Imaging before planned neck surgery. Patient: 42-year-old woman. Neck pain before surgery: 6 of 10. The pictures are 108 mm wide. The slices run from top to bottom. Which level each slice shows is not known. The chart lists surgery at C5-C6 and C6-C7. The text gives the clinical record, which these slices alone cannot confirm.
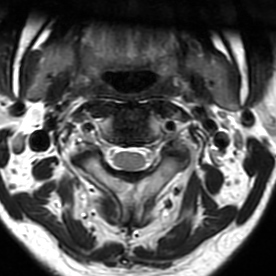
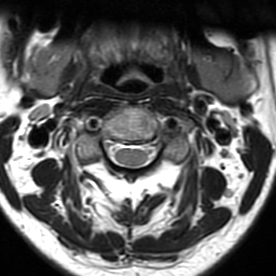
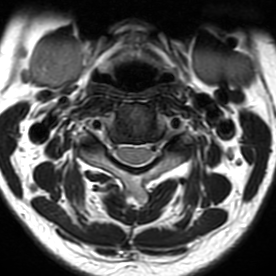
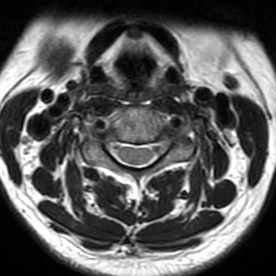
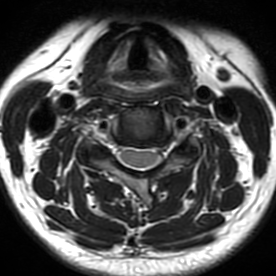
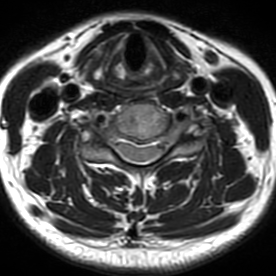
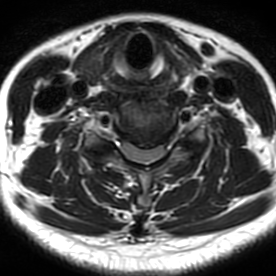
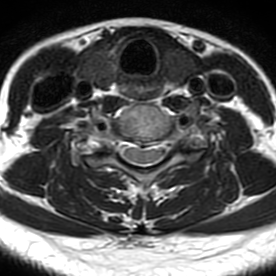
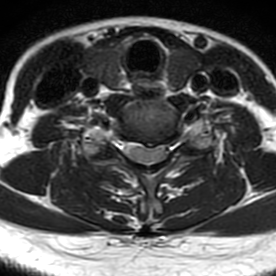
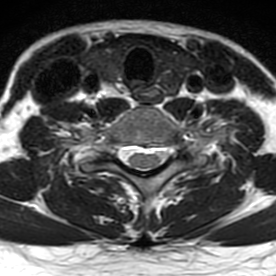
Cervical spine, axial T2-weighted MRI. Diagnosis: cervical spondylosis with both myelopathy and radiculopathy. Surgery was anterior discectomy and fusion.